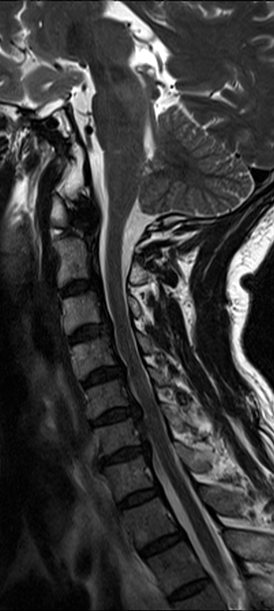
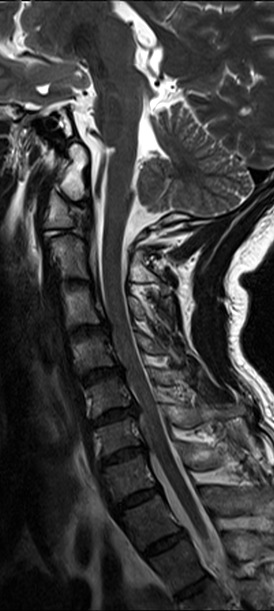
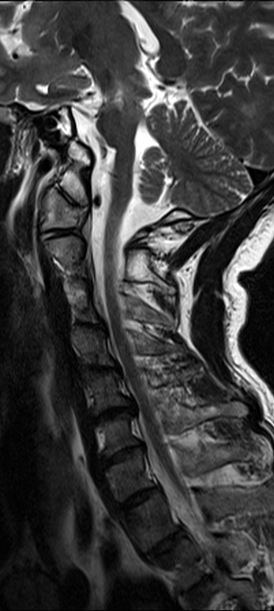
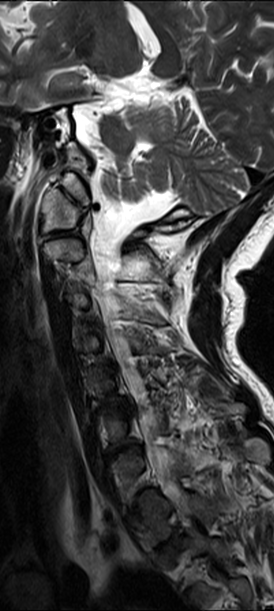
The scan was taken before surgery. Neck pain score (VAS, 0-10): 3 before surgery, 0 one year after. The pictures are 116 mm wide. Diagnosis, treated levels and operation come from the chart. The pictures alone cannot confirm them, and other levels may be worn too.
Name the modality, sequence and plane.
Cervical spine, T2-weighted MRI in the sagittal plane.
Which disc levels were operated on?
C5-C6 and C6-C7.
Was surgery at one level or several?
Two levels.
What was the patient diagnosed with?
Symptomatic cervical spondylosis.
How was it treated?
Treatment: ACDF, C5-C6 and C6-C7.